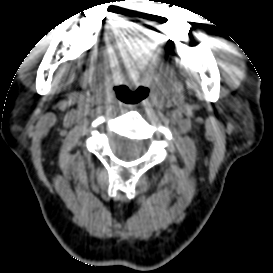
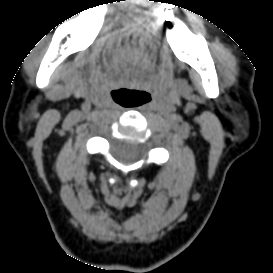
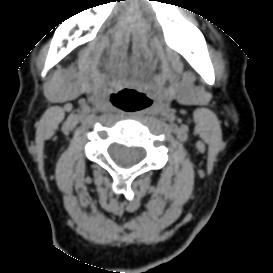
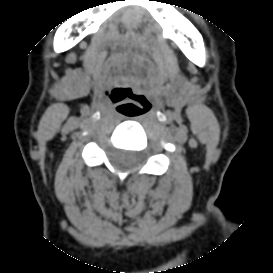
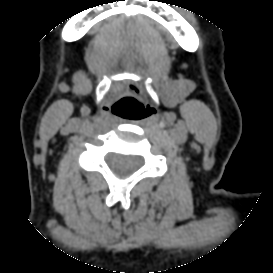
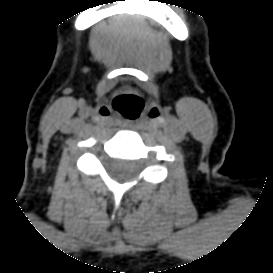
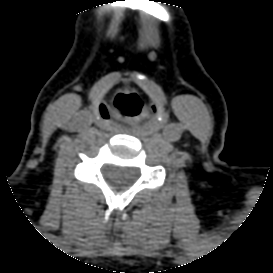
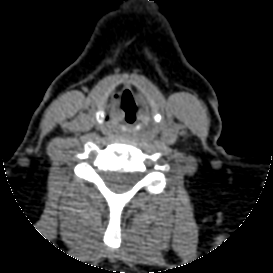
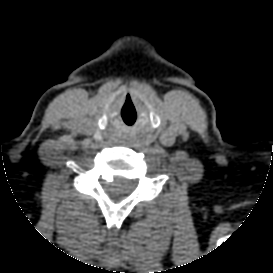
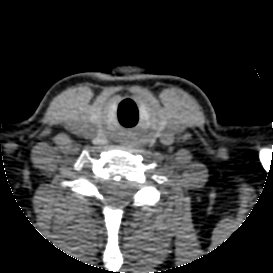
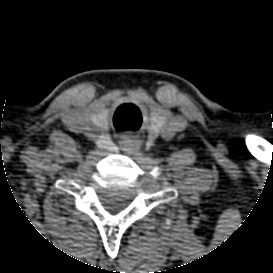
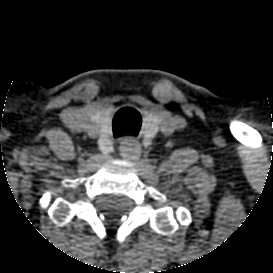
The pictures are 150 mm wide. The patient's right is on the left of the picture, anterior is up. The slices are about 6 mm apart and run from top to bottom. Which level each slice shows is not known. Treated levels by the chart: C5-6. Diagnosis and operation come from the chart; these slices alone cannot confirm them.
Axial CT of the cervical spine. The patient has symptomatic cervical spondylosis. Treatment: ACDF.